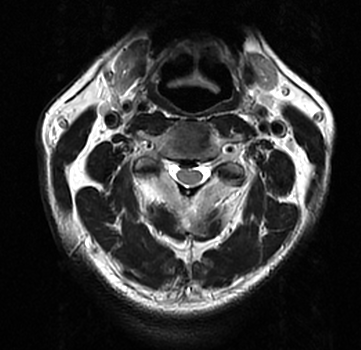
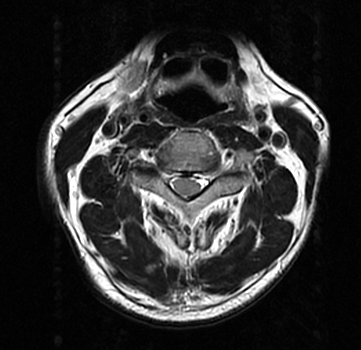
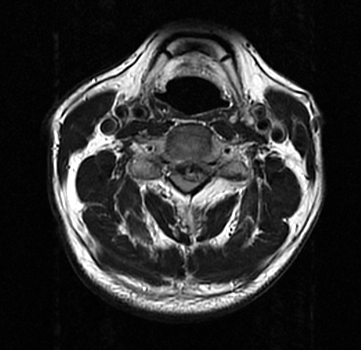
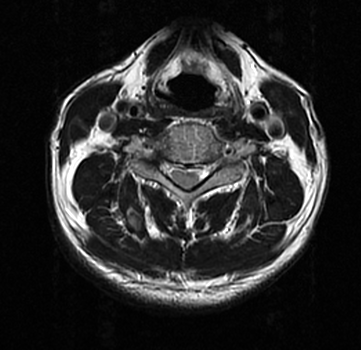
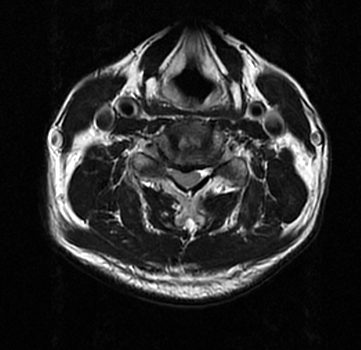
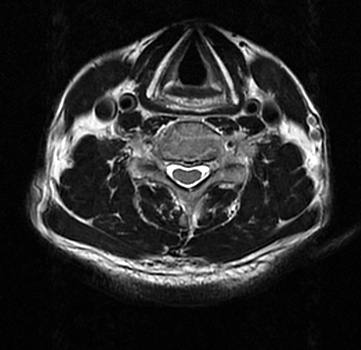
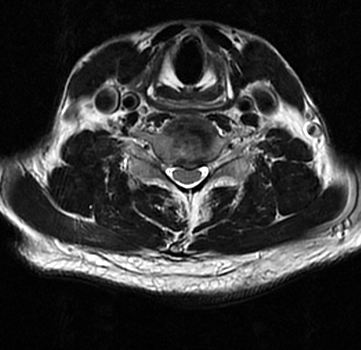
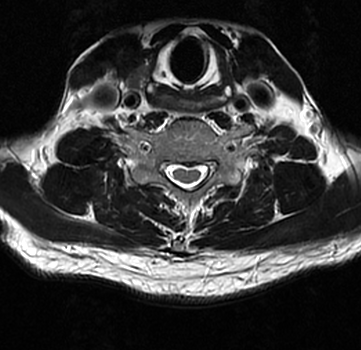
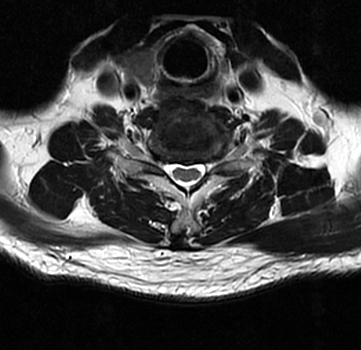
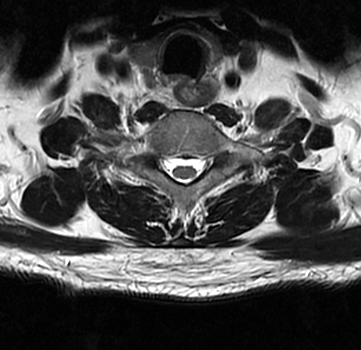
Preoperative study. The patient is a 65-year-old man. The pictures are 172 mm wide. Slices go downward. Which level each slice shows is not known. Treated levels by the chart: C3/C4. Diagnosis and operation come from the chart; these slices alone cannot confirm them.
Study: This is a T2-weighted MRI in the axial plane of the neck.
Clinical diagnosis: cervical spondylosis. Surgery was anterior discectomy and fusion.